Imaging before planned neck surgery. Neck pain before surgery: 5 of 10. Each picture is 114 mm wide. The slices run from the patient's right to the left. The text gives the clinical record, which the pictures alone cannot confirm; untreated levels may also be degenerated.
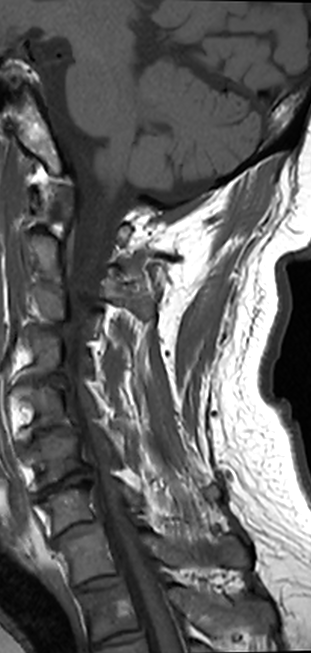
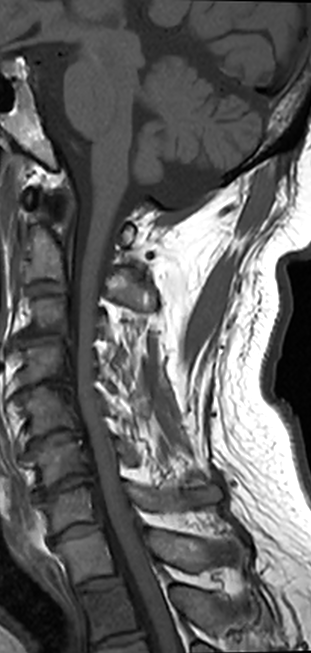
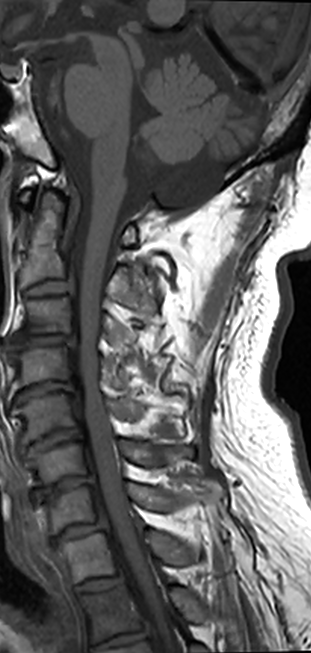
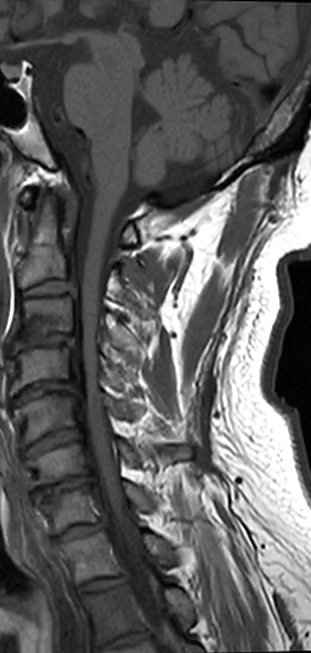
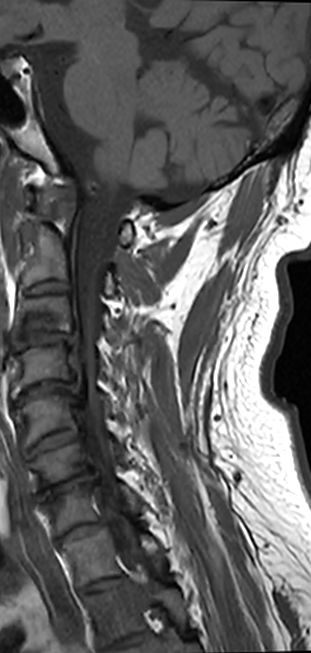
{"study": "sagittal T1-weighted MRI", "clinical_diagnosis": "mixed cervical spondylotic myelopathy and radiculopathy", "levels": ["C4-5"], "operation": "ACCF"}